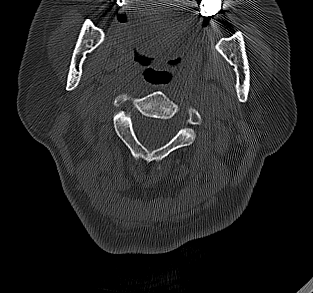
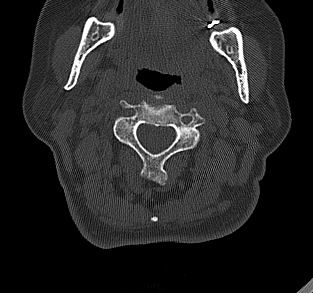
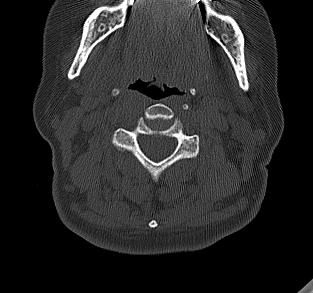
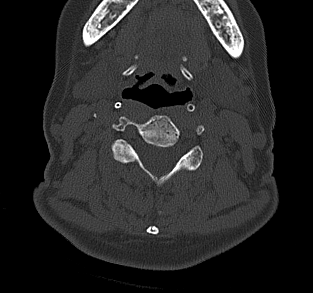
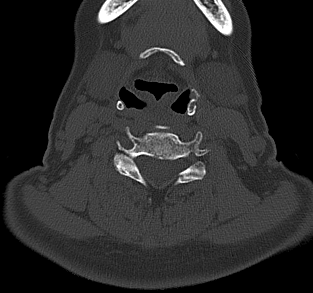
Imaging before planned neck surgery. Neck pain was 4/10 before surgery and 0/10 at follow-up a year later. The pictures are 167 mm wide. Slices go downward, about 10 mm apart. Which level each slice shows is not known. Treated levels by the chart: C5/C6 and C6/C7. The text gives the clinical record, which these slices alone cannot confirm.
Study: This is a transverse CT of the neck.
Clinical diagnosis: cervical spondylosis. Surgery was anterior discectomy and fusion.